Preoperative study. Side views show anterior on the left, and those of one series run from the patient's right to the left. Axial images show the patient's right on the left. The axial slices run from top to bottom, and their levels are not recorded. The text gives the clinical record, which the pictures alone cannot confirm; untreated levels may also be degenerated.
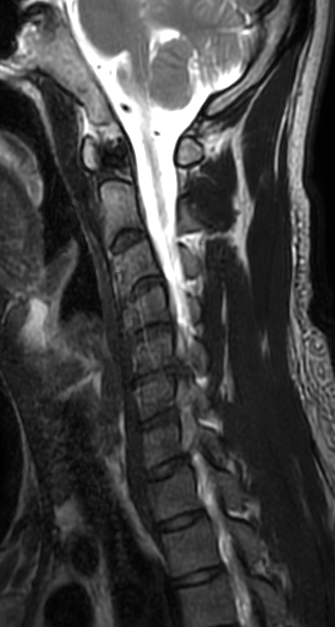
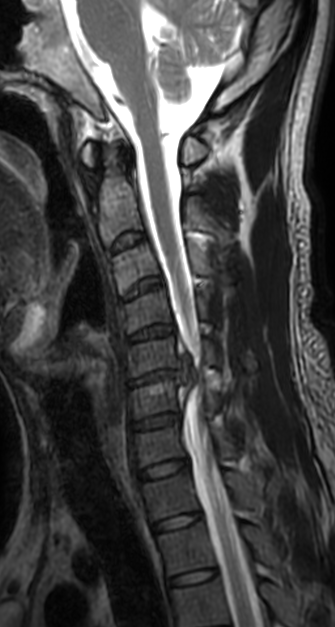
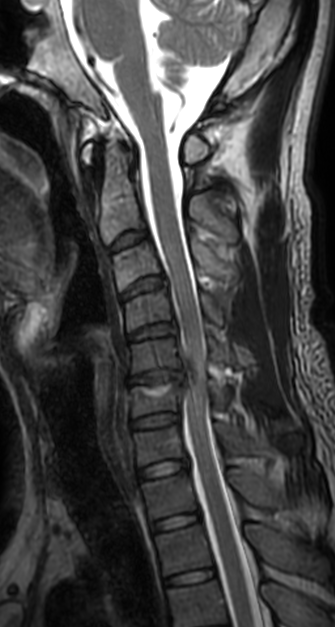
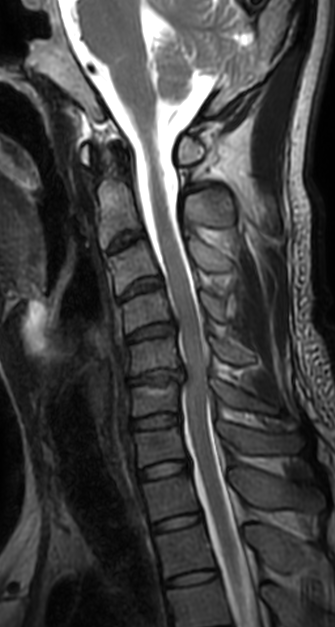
Images 1 to 4: sagittal T2 MRI.
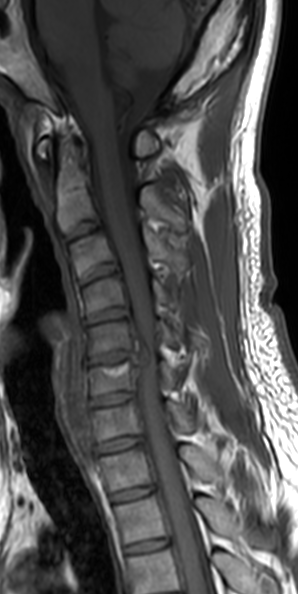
Image 5: sagittal T1 MRI.
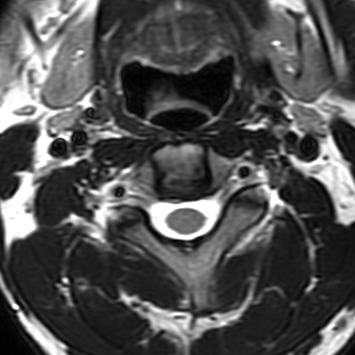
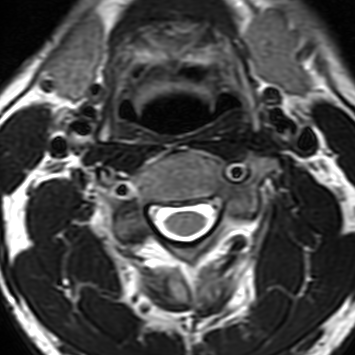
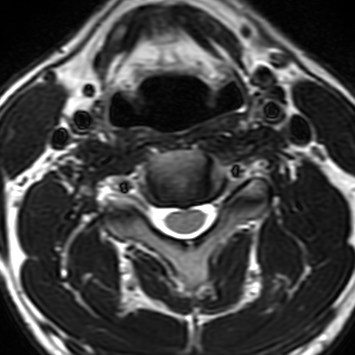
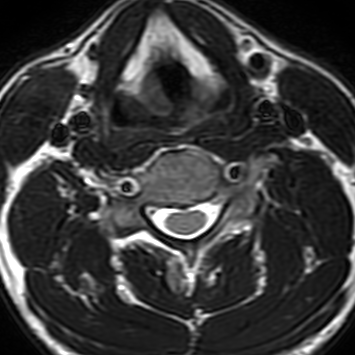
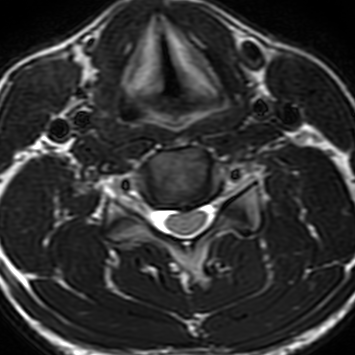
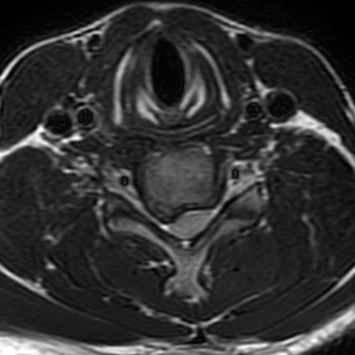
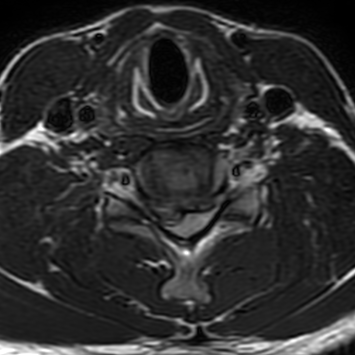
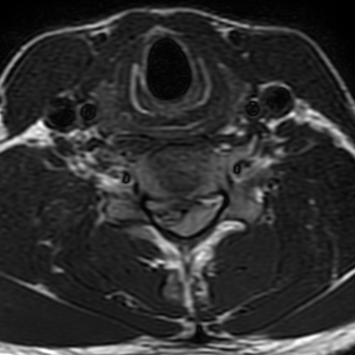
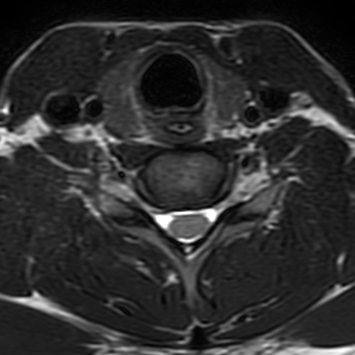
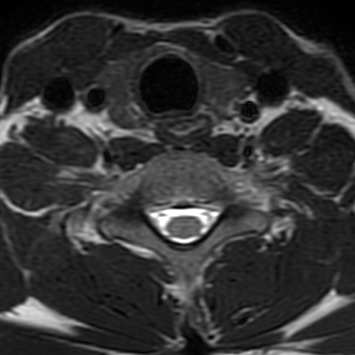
Images 6 to 15: axial T2-weighted MRI.
Clinical diagnosis: mixed cervical spondylotic myelopathy and radiculopathy. Surgery treated C5-C6.